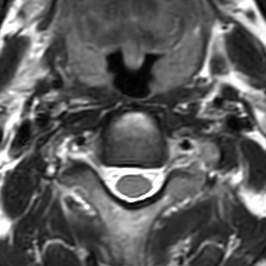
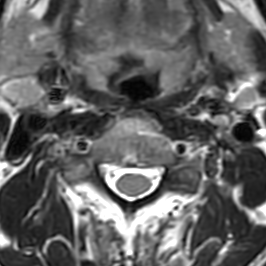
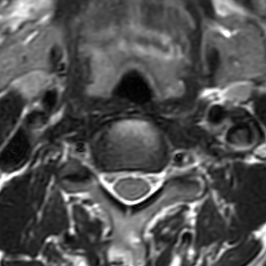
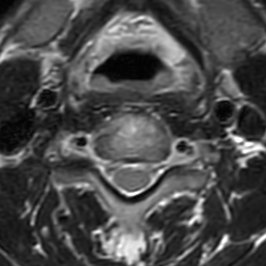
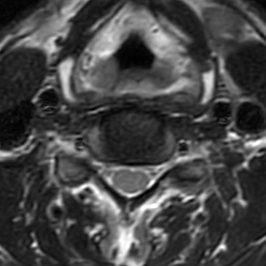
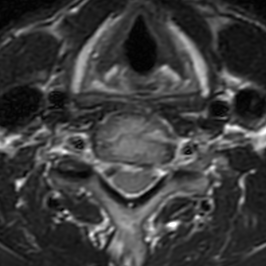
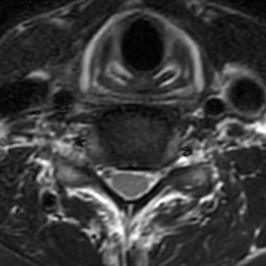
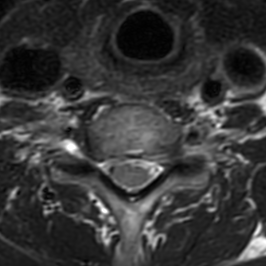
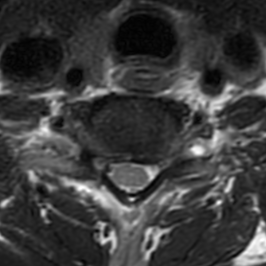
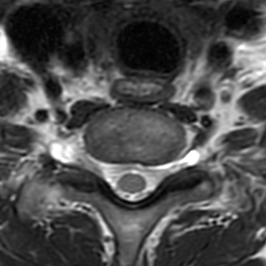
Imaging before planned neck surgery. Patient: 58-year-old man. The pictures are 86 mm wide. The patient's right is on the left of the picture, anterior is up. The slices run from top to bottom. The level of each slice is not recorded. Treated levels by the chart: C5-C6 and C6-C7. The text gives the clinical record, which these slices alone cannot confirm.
{"study": "T2-weighted MRI in the axial plane", "clinical_diagnosis": "spondylosis of the cervical spine", "operation": "anterior discectomy and fusion"}